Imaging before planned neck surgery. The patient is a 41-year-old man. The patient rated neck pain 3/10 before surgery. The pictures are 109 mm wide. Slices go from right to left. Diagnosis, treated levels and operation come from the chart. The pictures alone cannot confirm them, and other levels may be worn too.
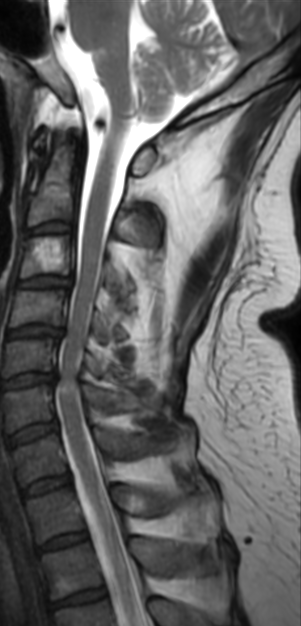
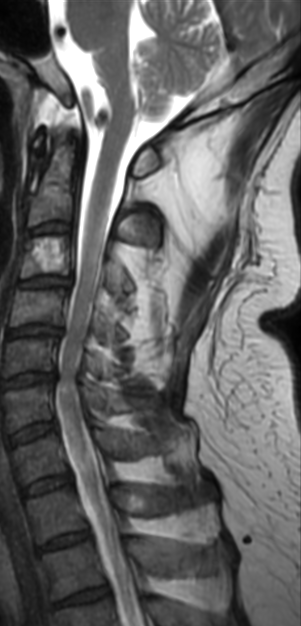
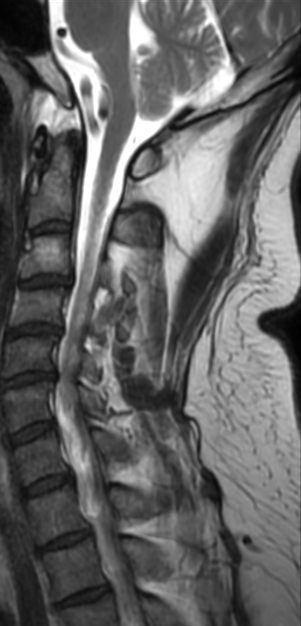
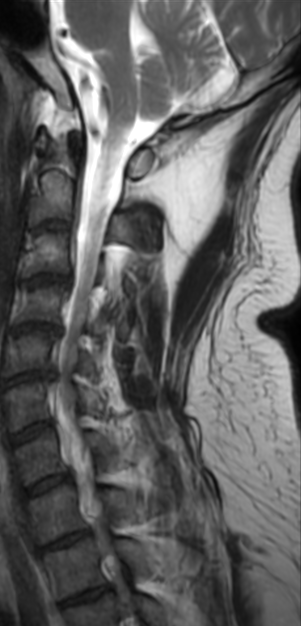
Study: T2-weighted MRI in the sagittal plane of the cervical spine.
Diagnosis: cervical spondylosis. The treated level is C5-C6.